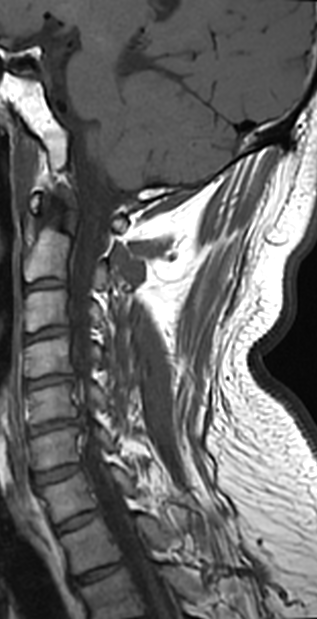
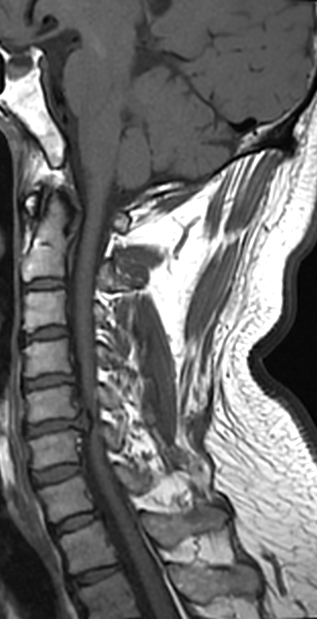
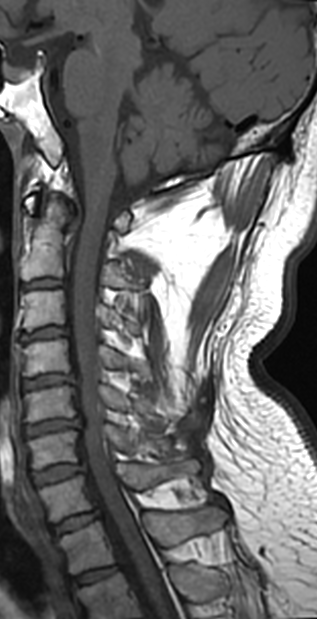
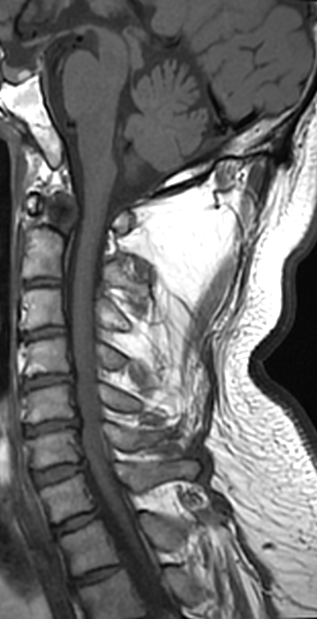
Images 1 to 4: T1-weighted MRI in the sagittal plane.
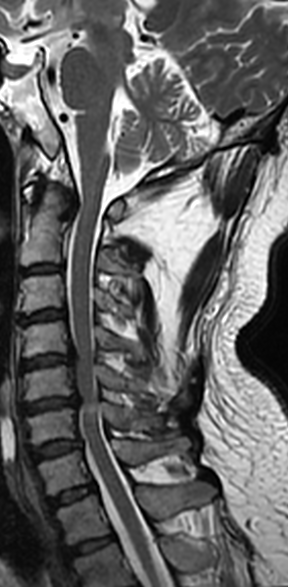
Image 5: sagittal T2-weighted MRI.
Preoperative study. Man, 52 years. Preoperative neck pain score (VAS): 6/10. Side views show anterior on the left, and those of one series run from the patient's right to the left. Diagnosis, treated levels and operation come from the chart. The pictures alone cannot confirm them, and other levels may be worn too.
- Clinical diagnosis: cervical spondylosis.
- The levels chosen for surgery are C4-5 and C5-6.